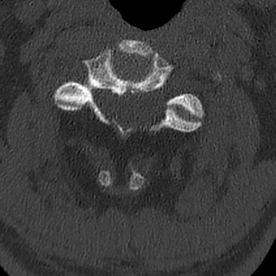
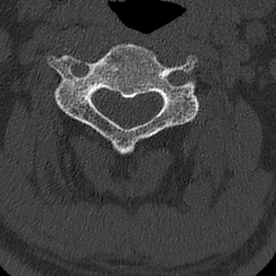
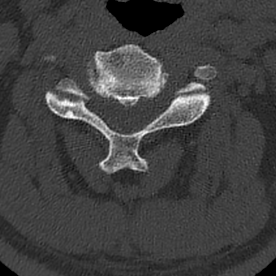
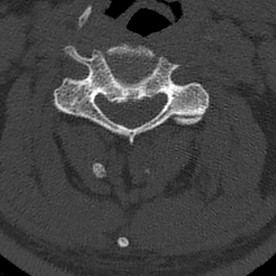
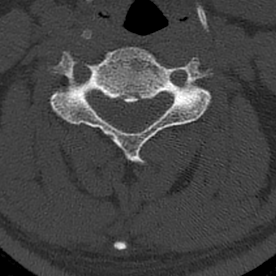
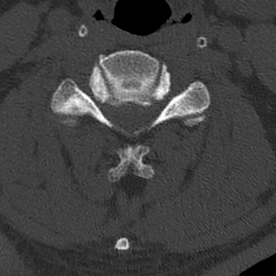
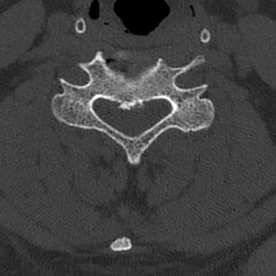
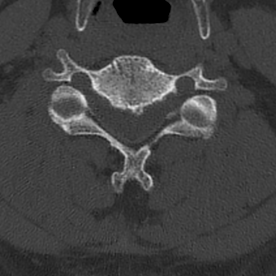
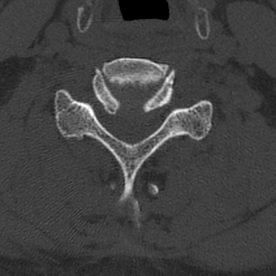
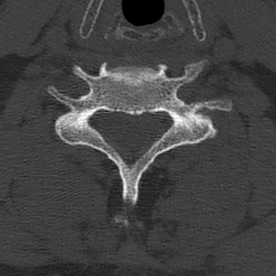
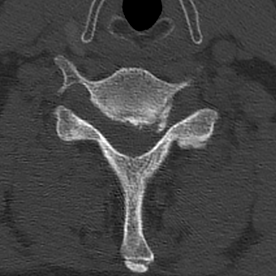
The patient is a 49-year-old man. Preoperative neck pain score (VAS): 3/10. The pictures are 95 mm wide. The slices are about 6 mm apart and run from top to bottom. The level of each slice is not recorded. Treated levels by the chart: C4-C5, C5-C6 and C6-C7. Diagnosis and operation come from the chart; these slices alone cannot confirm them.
Cervical spine, axial CT in a bone window. The clinical diagnosis was cervical spondylotic myeloradiculopathy. The patient went on to anterior cervical corpectomy and fusion.